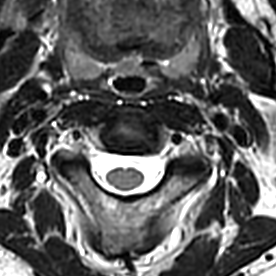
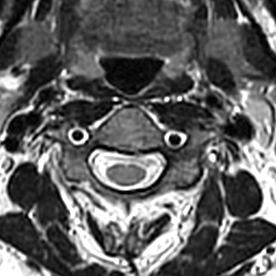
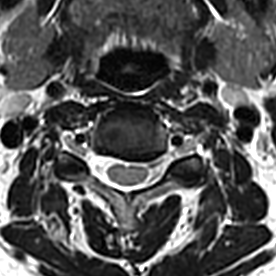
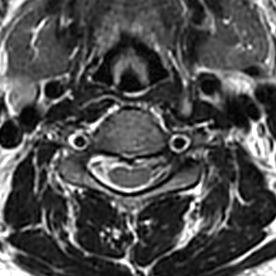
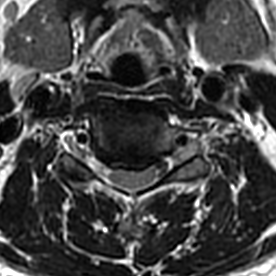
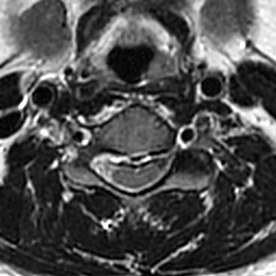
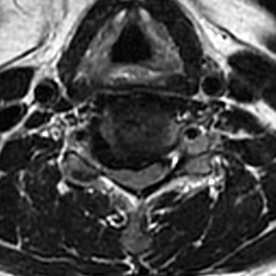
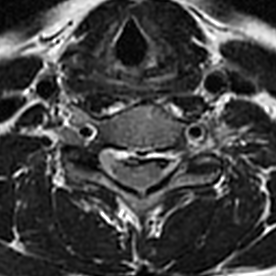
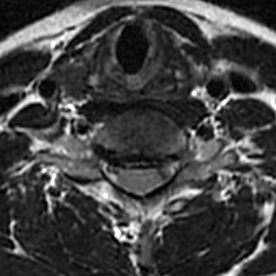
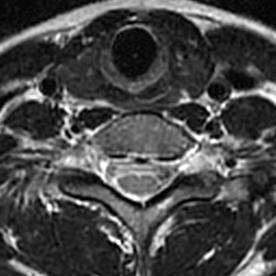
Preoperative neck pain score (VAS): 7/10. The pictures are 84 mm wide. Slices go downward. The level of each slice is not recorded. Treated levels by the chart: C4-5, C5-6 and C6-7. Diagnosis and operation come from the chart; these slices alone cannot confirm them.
T2-weighted MRI in the axial plane of the cervical spine. The patient has cervical spondylosis.